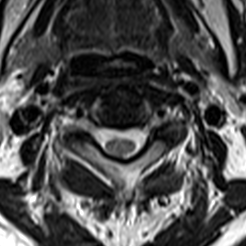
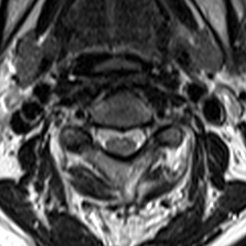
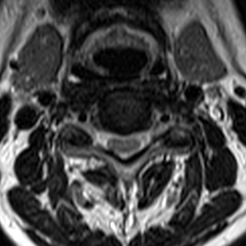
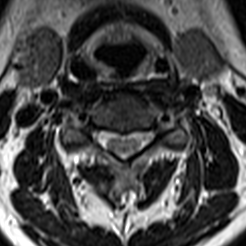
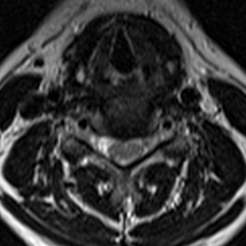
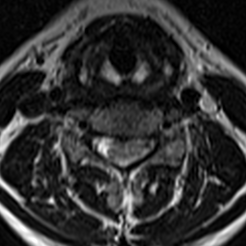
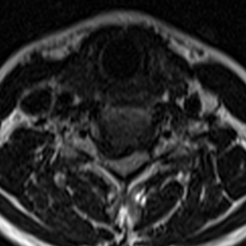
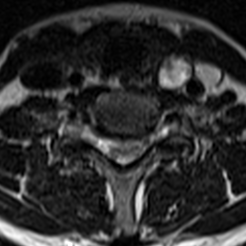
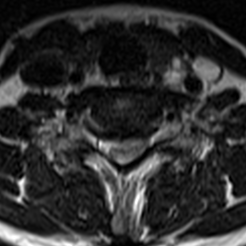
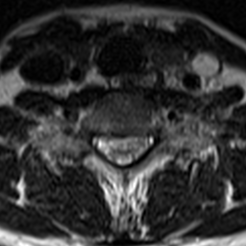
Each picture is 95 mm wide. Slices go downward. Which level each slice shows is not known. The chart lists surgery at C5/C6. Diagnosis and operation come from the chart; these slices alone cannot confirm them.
- Cervical spine, transverse T2 MRI.
- Diagnosis: spondylosis of the cervical spine.
- Treatment: ACDF.